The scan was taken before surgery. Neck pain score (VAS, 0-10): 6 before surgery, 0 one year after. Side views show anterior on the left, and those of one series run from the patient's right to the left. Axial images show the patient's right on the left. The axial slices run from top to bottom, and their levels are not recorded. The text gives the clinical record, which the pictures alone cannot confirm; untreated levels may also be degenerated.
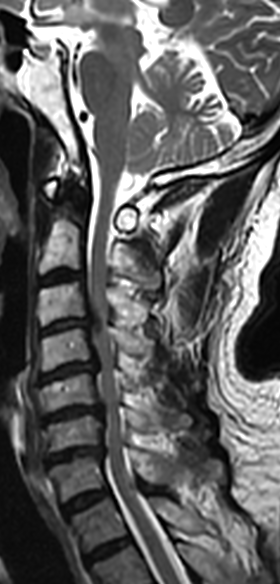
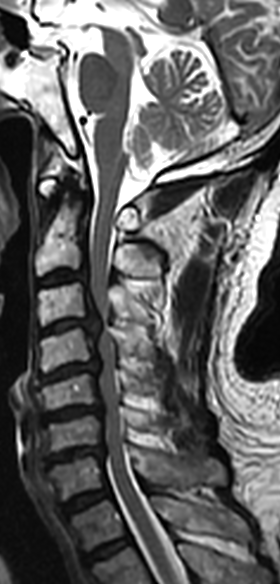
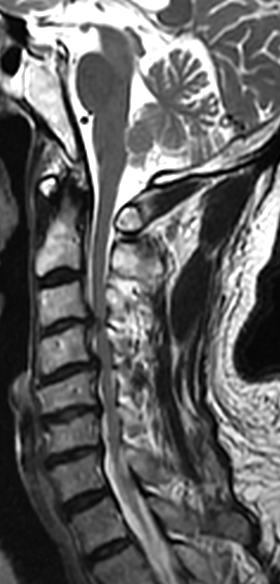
Images 1 to 3: sagittal T2-weighted MRI.
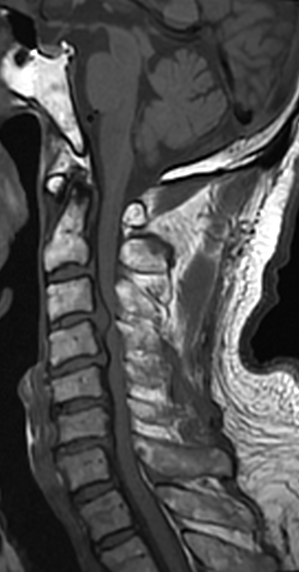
Image 4: T1-weighted MRI in the sagittal plane.
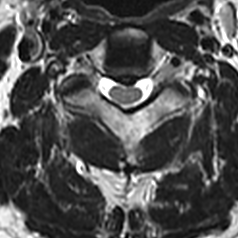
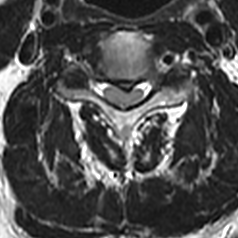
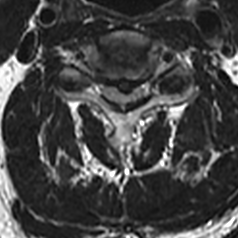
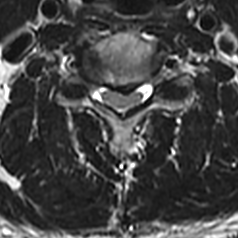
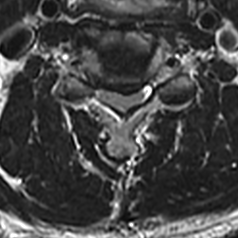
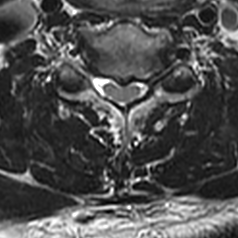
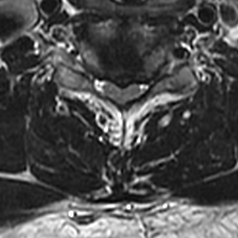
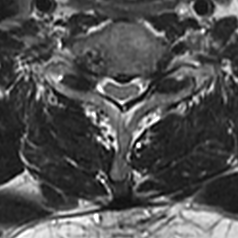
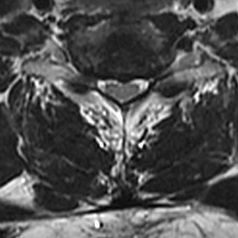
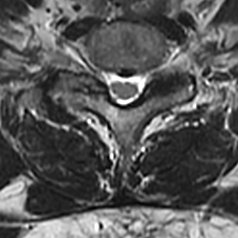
Images 5 to 14: T2-weighted MRI in the axial plane.
{"study": "cervical spine", "clinical_diagnosis": "mixed cervical spondylotic myelopathy and radiculopathy", "levels": ["C4-5", "C5-6", "C6-7"], "operation": "anterior cervical corpectomy and fusion (ACCF)"}